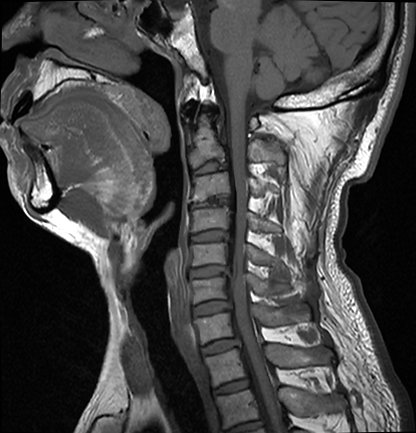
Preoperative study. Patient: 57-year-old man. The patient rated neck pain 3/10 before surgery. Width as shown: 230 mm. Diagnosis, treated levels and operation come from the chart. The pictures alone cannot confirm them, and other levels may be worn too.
- This is a sagittal T1 MRI of the neck.
- Clinical diagnosis: cervical spondylosis.
- One disc level was treated: C5-6.